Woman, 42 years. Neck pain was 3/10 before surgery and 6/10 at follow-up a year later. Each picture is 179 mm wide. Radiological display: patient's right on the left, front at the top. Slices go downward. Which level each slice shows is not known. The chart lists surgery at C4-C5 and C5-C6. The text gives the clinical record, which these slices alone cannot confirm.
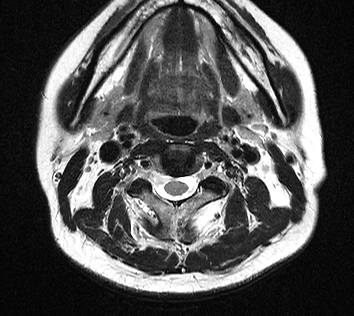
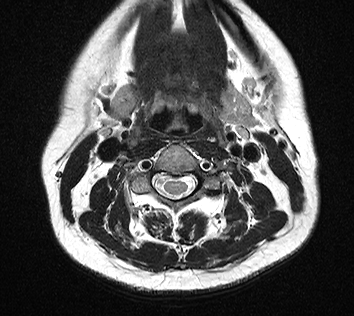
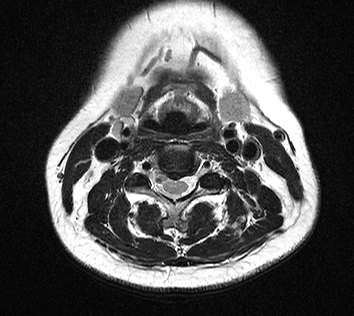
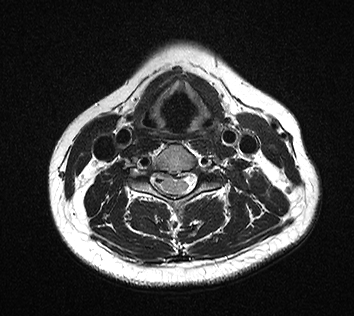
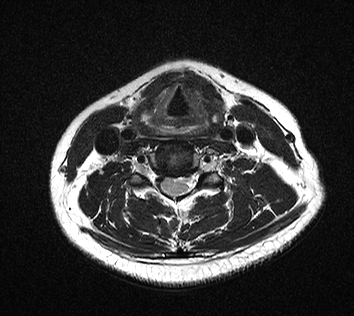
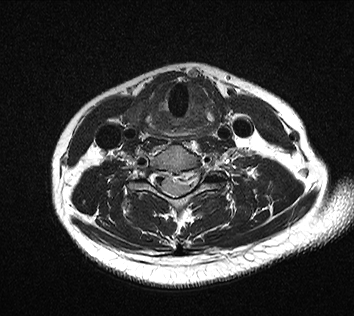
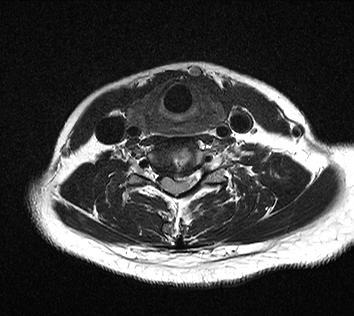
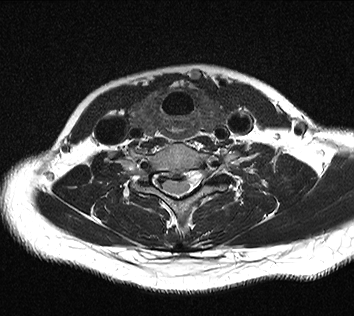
{"study": "transverse T2 MRI", "clinical_diagnosis": "symptomatic cervical spondylosis", "operation": "ACCF"}